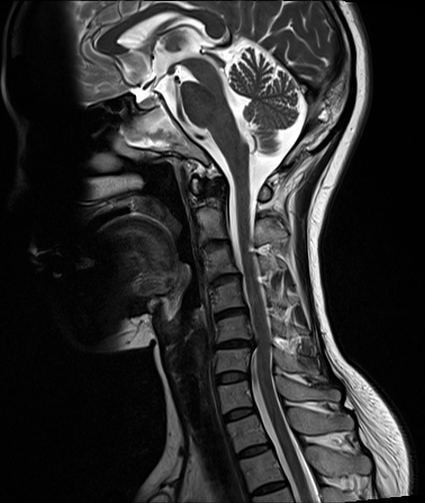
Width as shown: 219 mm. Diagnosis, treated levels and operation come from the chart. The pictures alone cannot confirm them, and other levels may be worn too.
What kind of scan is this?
Cervical spine, sagittal T2 MRI.
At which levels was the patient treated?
C5-6.
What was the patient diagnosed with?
Symptomatic cervical spondylosis.
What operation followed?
Surgery was anterior cervical discectomy and fusion at C5-6.